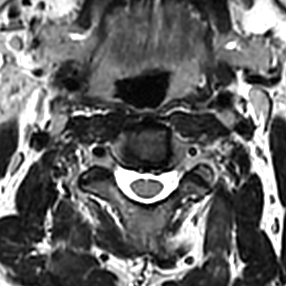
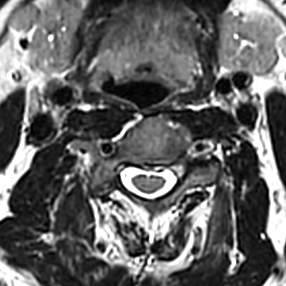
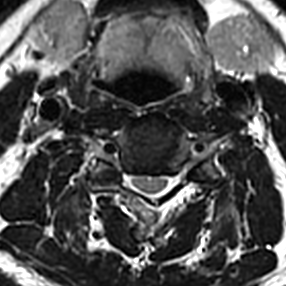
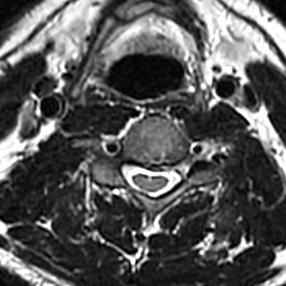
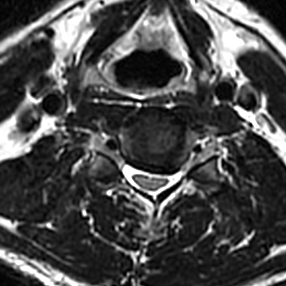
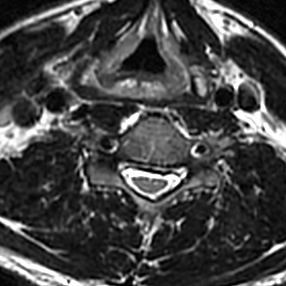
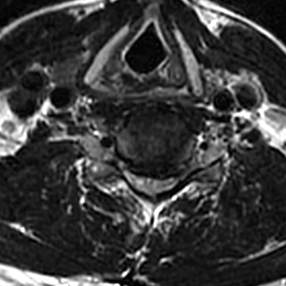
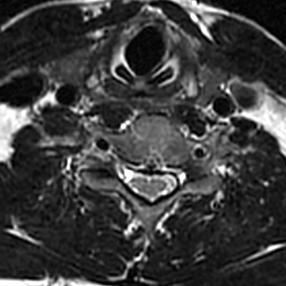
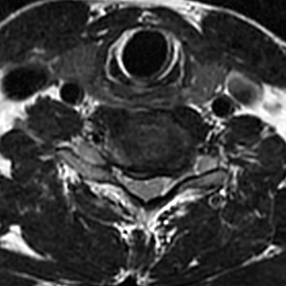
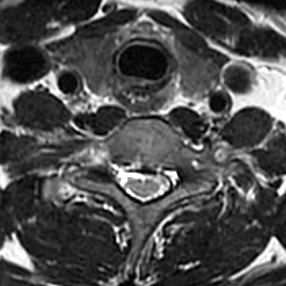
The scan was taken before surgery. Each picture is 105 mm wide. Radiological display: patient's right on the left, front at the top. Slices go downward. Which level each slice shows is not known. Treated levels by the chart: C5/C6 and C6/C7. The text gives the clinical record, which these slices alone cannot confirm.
Study: Cervical spine, T2-weighted MRI in the axial plane.
Diagnosis: symptomatic cervical spondylosis. Surgery was anterior cervical discectomy and fusion (ACDF).